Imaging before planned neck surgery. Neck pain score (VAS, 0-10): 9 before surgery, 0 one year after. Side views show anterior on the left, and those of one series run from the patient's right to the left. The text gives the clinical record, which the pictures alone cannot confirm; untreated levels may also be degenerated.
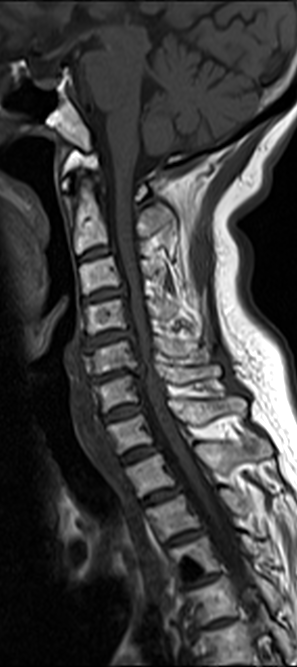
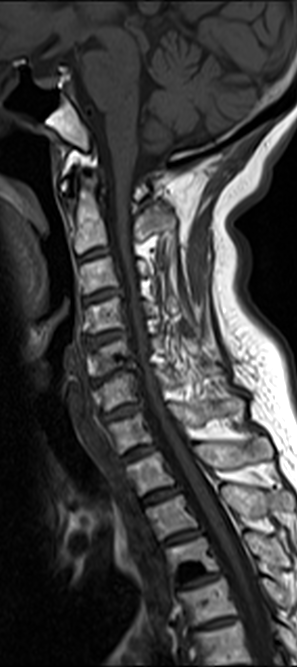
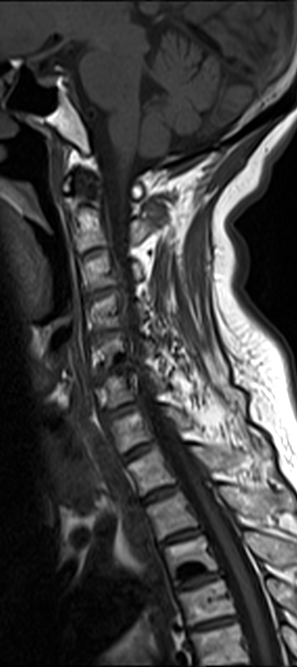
Images 1 to 3: sagittal T1 MRI.
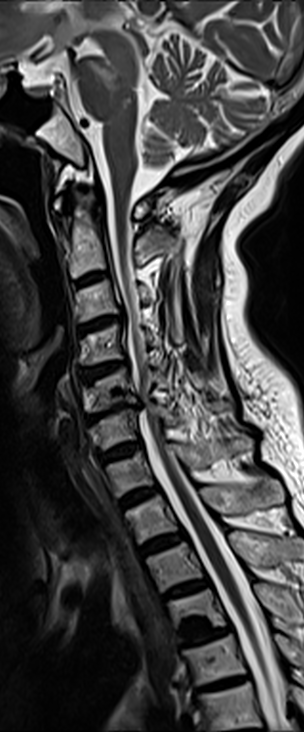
Image 4: T2-weighted MRI in the sagittal plane.
{"study": "cervical spine", "clinical_diagnosis": "symptomatic cervical spondylosis", "levels": ["C5-6"], "operation": "anterior cervical discectomy and fusion (ACDF)"}